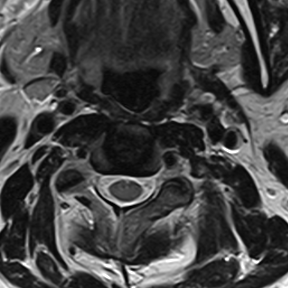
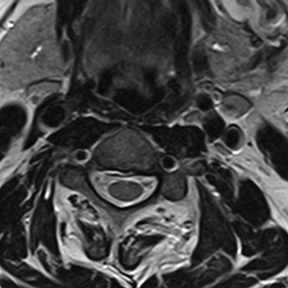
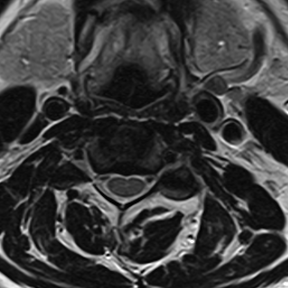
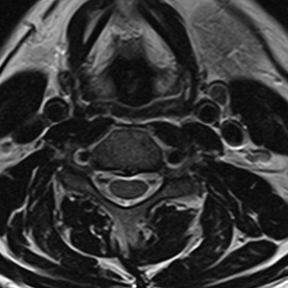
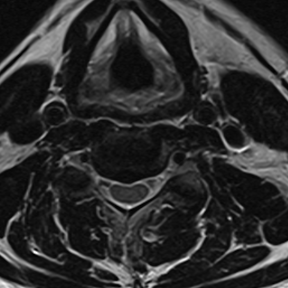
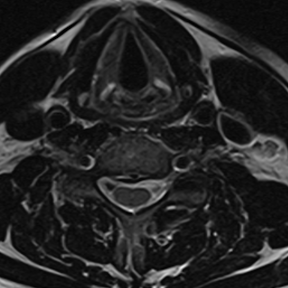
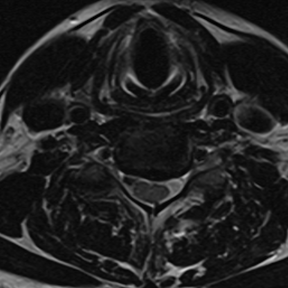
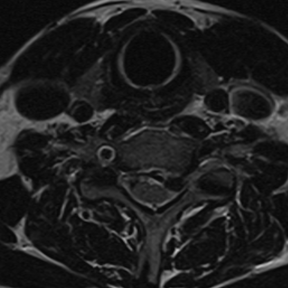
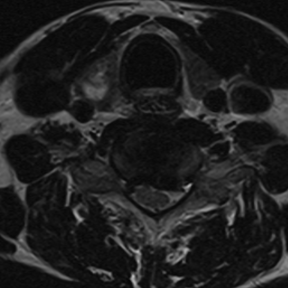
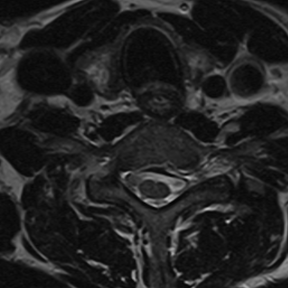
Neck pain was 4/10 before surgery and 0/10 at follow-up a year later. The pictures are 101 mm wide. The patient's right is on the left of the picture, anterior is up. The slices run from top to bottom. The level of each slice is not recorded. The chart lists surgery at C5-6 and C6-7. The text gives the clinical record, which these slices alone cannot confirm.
Cervical spine, T2-weighted MRI in the axial plane. The patient has symptomatic cervical spondylosis. Treatment: ACDF.